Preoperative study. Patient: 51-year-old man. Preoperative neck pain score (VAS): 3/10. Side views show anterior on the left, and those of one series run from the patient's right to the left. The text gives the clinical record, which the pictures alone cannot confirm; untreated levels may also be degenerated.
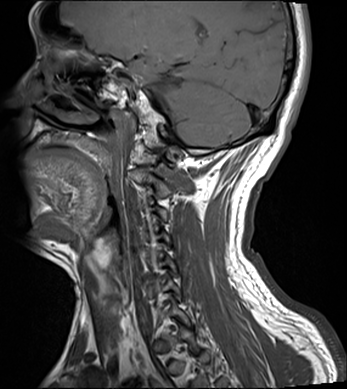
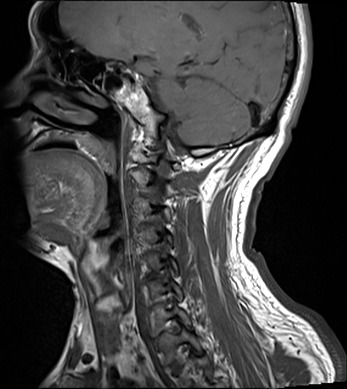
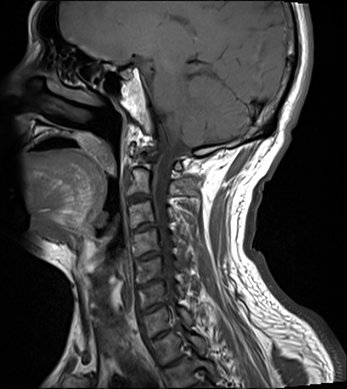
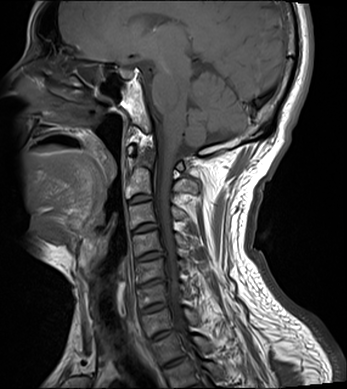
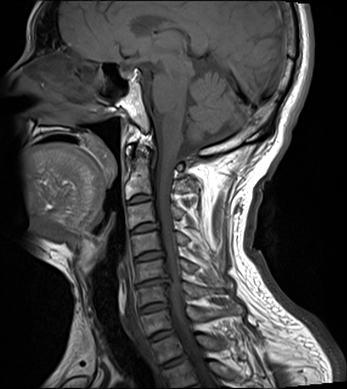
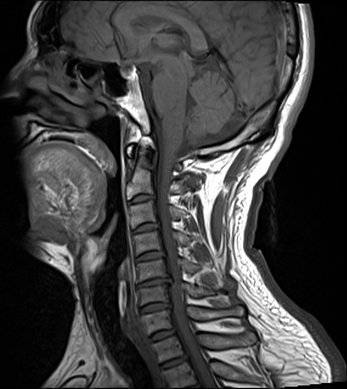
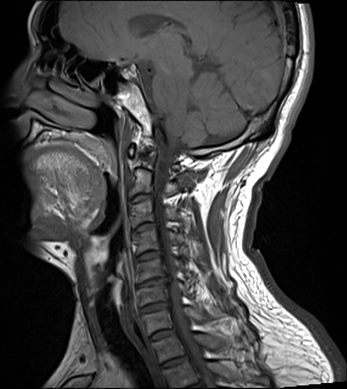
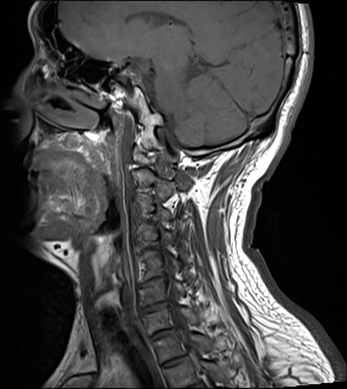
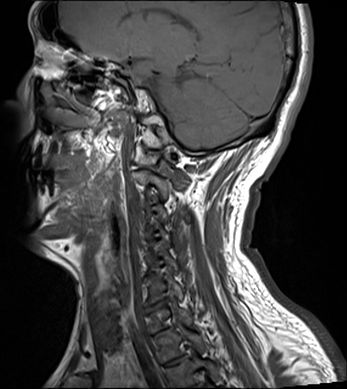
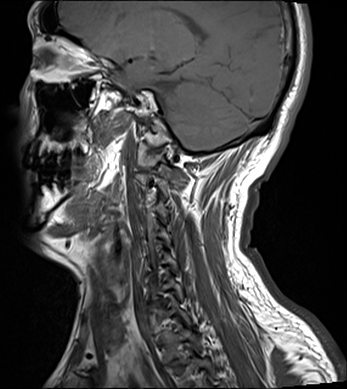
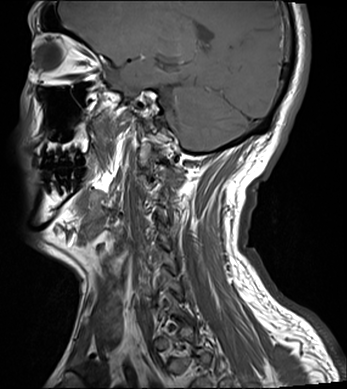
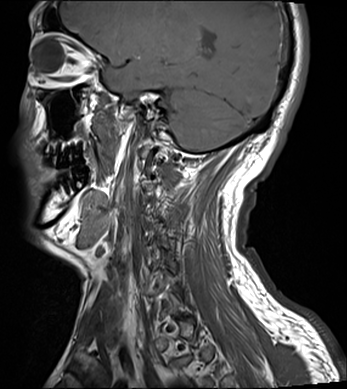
Images 1 to 12: sagittal T1 MRI.
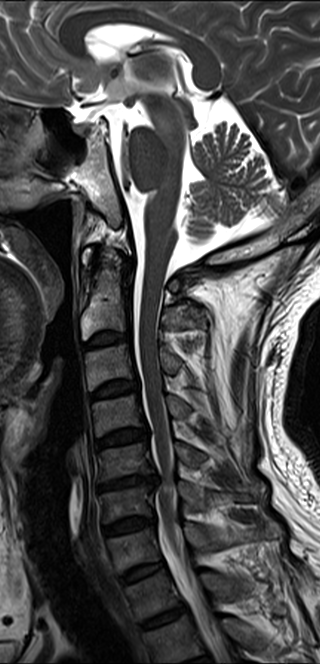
Image 13: sagittal T2-weighted MRI.
The clinical diagnosis was symptomatic cervical spondylosis. The treated level is C5/C6.